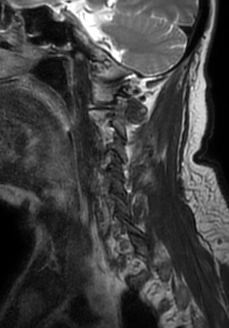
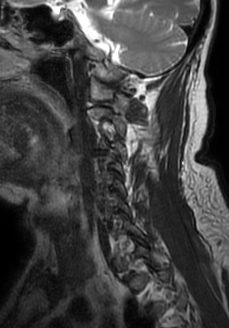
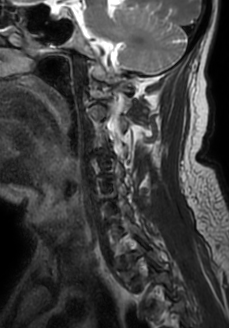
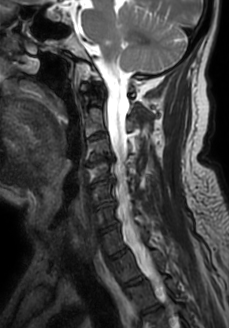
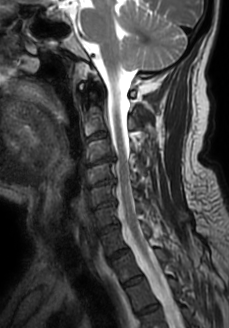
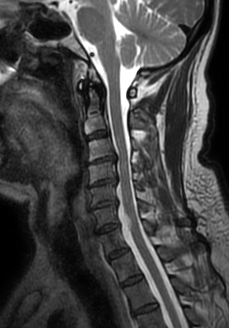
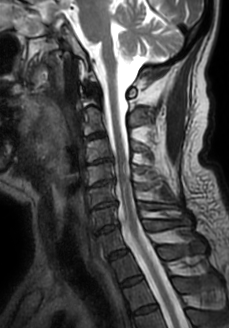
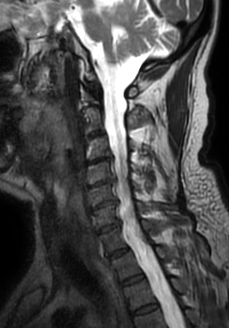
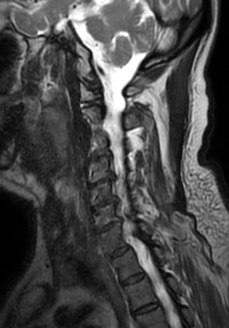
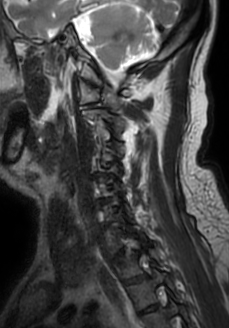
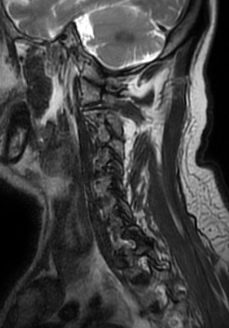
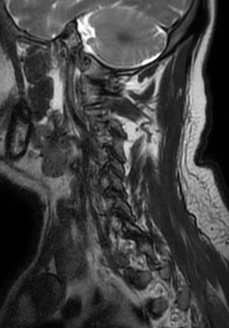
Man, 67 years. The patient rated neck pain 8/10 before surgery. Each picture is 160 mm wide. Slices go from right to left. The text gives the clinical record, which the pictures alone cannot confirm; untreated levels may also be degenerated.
This is a sagittal T2 MRI of the neck. The clinical diagnosis was spondylosis of the cervical spine. Surgery treated C4-5 and C5-6. Treatment: anterior cervical discectomy and fusion (ACDF), C4-5 and C5-6.